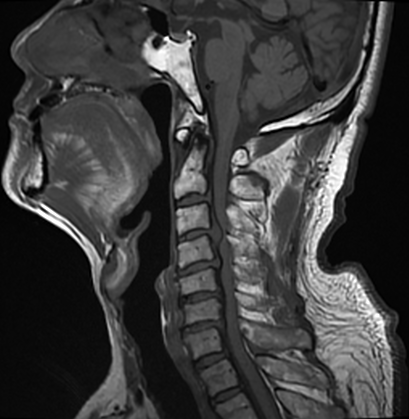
Image 1: sagittal T1-weighted MRI.
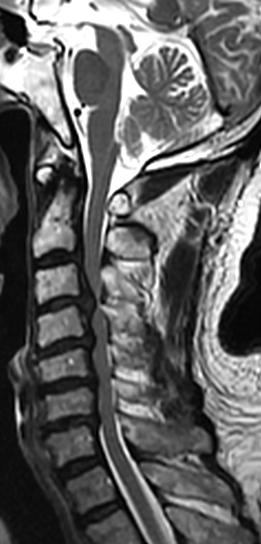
Image 2: sagittal T2 MRI.
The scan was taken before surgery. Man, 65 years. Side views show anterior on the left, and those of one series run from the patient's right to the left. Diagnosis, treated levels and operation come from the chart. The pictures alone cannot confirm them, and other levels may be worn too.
- The clinical diagnosis was mixed cervical spondylotic myelopathy and radiculopathy.
- The treated levels are C4/C5, C5/C6 and C6/C7.